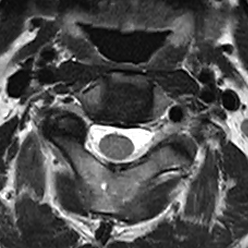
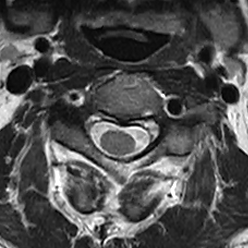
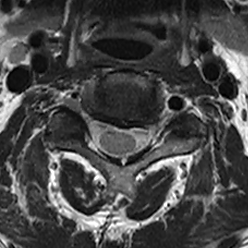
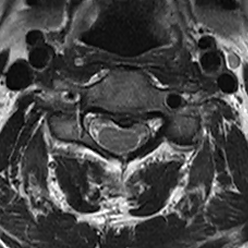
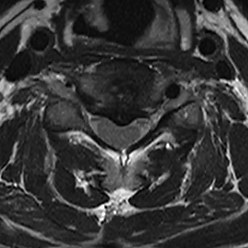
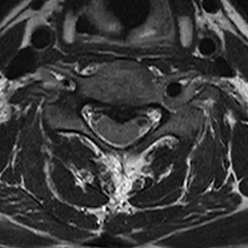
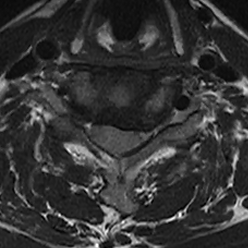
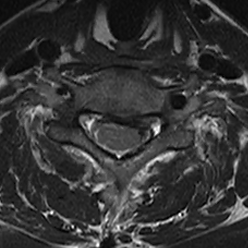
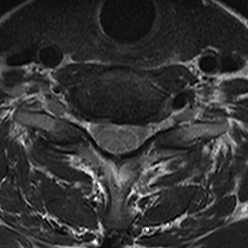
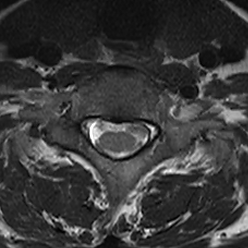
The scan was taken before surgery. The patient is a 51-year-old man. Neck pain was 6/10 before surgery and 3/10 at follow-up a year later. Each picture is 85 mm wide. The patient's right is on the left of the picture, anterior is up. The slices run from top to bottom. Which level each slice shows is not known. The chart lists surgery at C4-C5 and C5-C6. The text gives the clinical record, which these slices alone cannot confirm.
Cervical spine, axial T2-weighted MRI. The patient has spondylosis of the cervical spine. Surgery was ACDF.